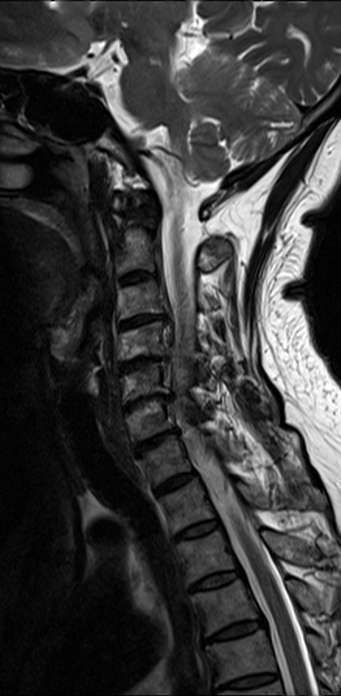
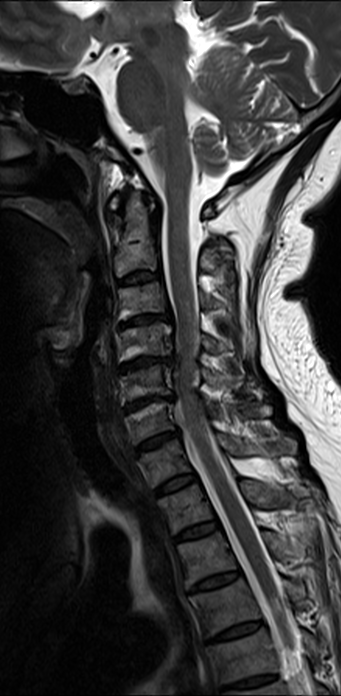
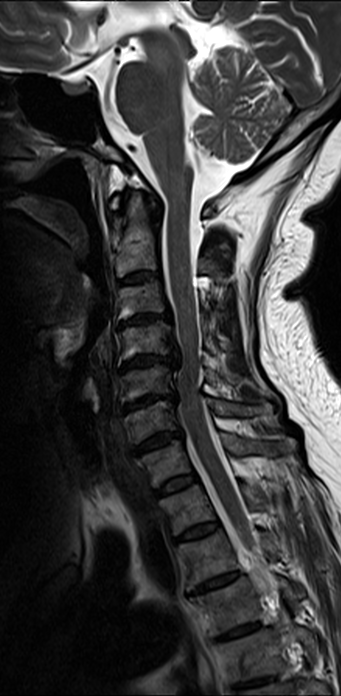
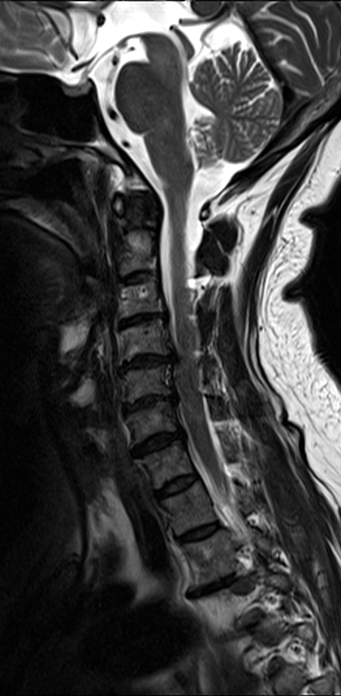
Images 1 to 4: sagittal T2-weighted MRI.
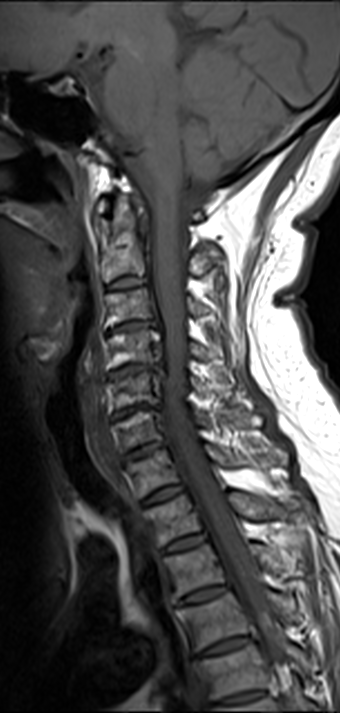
Image 5: sagittal T1 MRI.
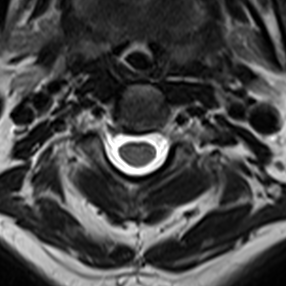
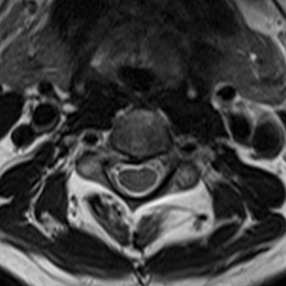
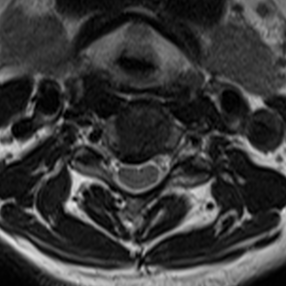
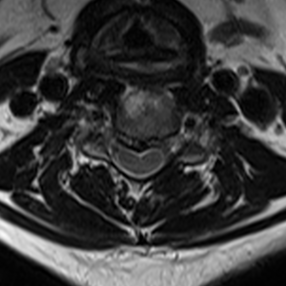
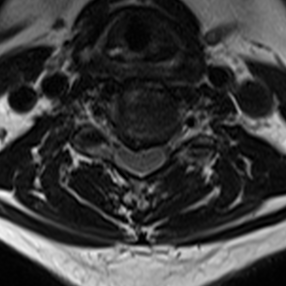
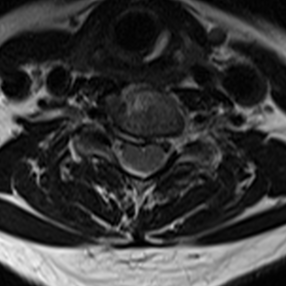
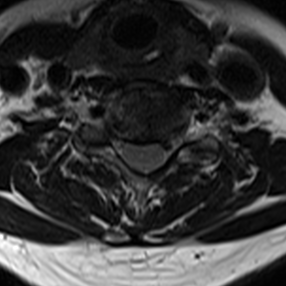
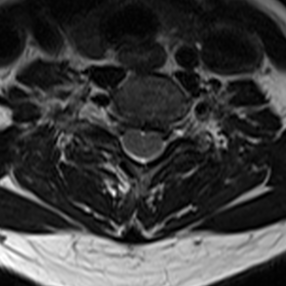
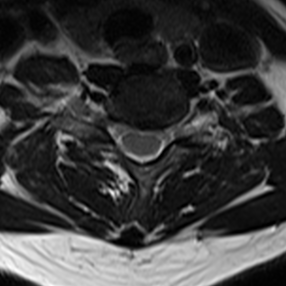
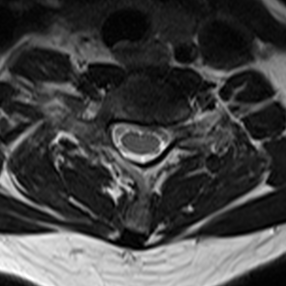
Images 6 to 15: T2-weighted MRI in the axial plane.
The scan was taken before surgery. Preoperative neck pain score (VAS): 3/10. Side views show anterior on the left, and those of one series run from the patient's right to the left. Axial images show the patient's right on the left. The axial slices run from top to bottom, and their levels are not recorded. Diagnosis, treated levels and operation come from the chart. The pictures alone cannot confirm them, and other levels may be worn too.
- Diagnosis: symptomatic cervical spondylosis.
- The levels chosen for surgery are C4-C5 and C5-C6.
- Treatment: anterior cervical corpectomy and fusion of C5 (C4-C5 and C5-C6).